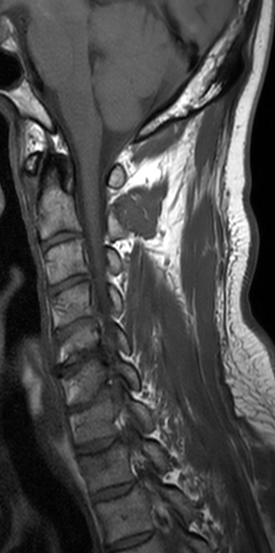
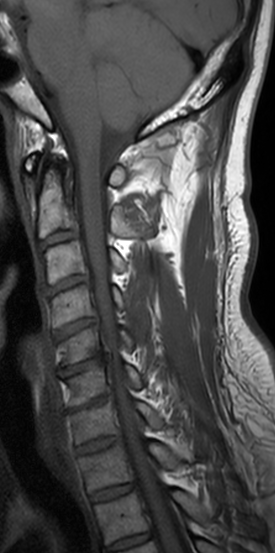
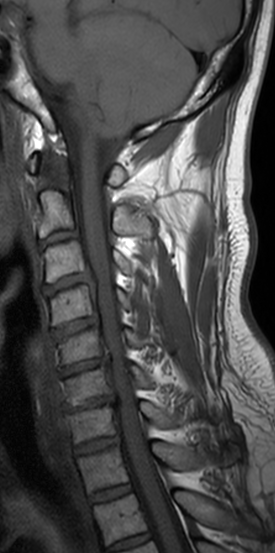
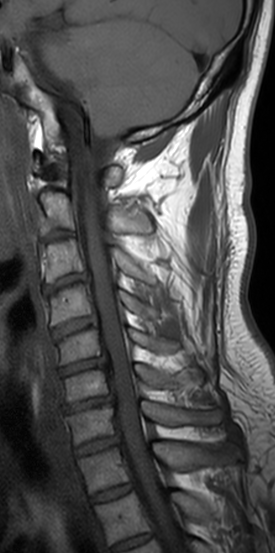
Images 1 to 4: T1-weighted MRI in the sagittal plane.
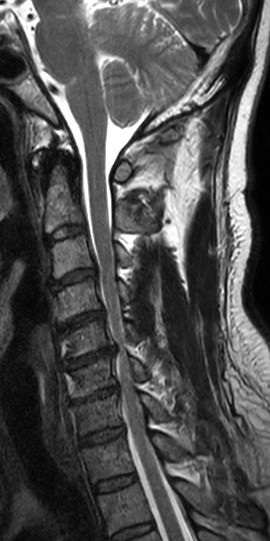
Image 5: sagittal T2 MRI.
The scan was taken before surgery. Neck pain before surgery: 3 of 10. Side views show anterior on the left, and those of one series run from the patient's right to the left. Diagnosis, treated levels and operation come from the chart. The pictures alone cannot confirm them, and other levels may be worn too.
- Clinical diagnosis: spondylosis of the cervical spine.
- Surgery treated C3-4, C4-5, C5-6 and C6-7.
- The patient went on to anterior cervical discectomy and fusion at C3-4, C4-5, C5-6 and C6-7.